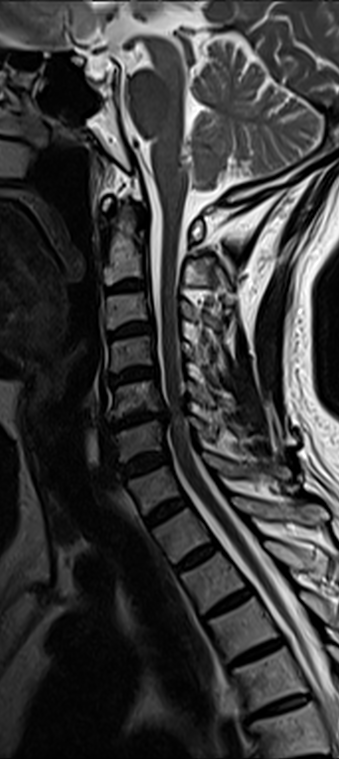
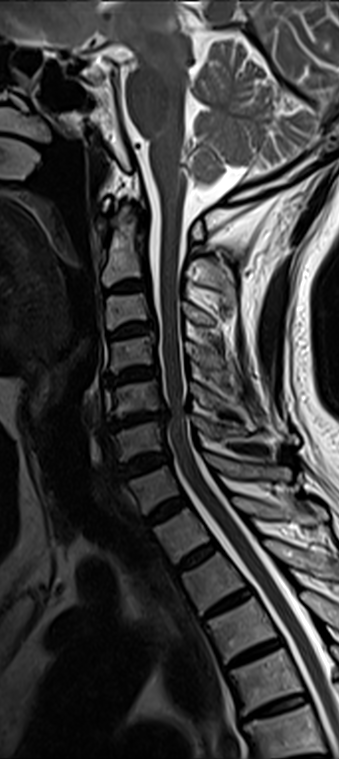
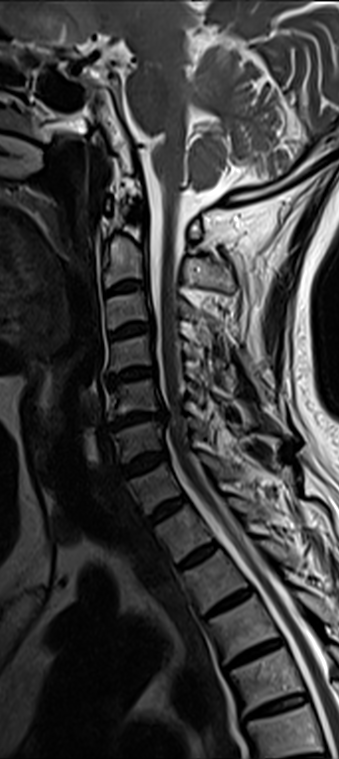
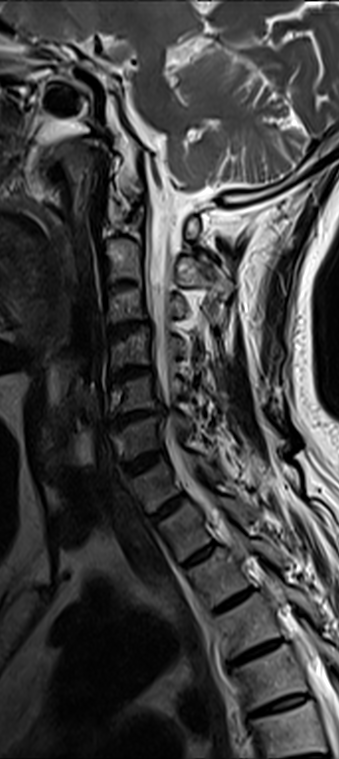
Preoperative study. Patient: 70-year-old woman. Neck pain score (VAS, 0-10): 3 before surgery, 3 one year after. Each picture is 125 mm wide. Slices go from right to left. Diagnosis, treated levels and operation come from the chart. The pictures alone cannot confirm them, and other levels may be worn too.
{"study": "sagittal T2-weighted MRI", "clinical_diagnosis": "spondylosis of the cervical spine", "levels": ["C5-6"], "operation": "anterior cervical discectomy and fusion (ACDF)"}